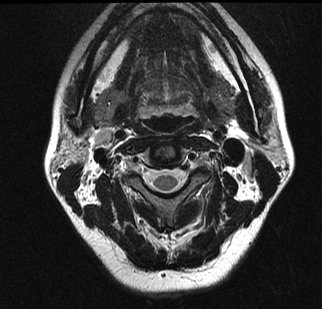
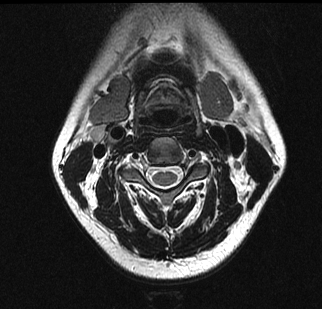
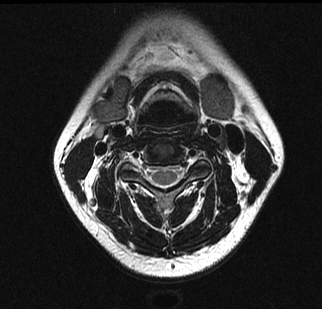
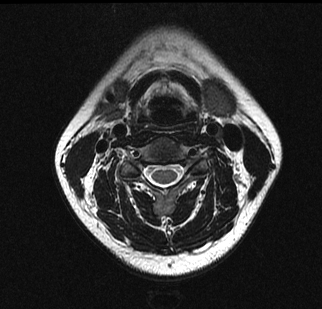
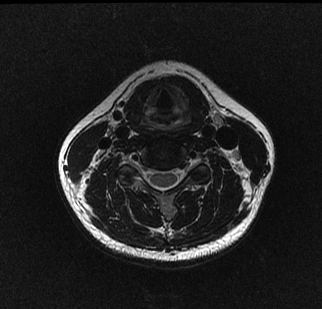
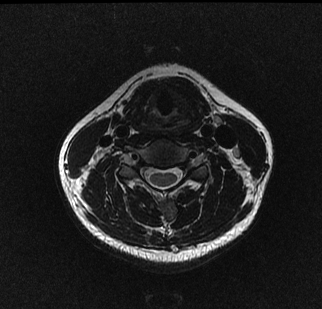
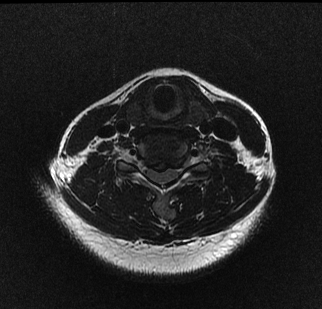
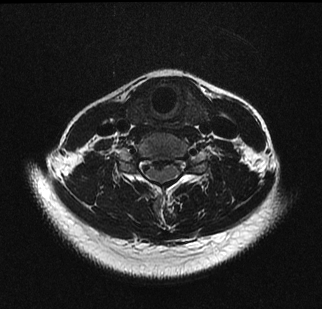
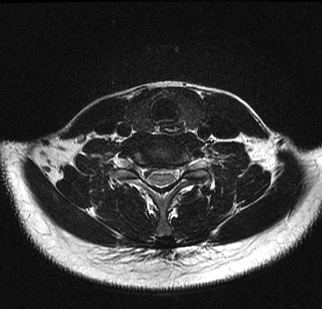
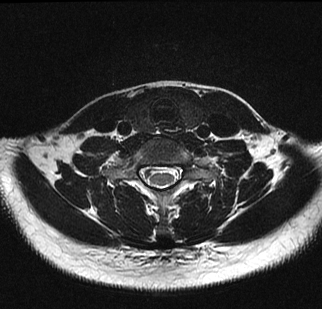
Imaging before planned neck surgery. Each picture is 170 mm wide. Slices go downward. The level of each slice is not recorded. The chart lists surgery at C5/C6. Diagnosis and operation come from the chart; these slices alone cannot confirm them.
This is a T2-weighted MRI in the axial plane of the neck. Clinical diagnosis: cervical spondylosis. Surgery was anterior cervical discectomy and fusion.